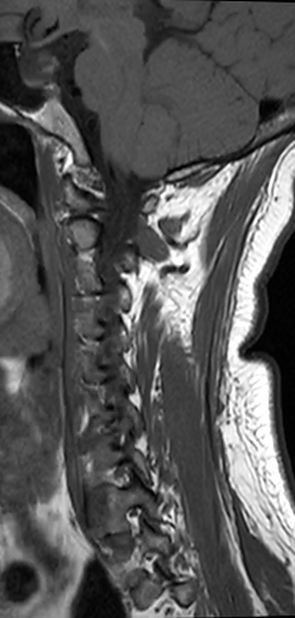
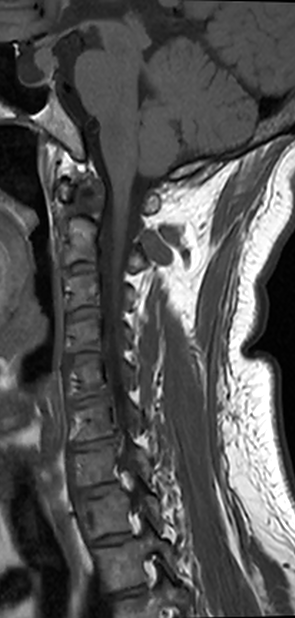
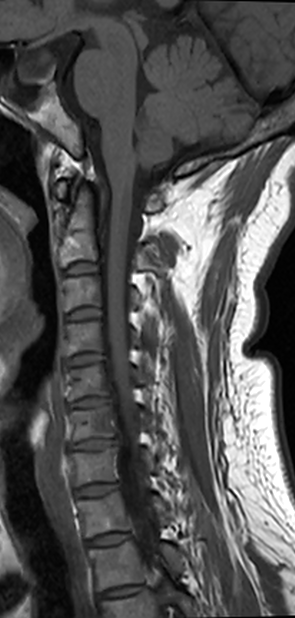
Images 1 to 3: T1-weighted MRI in the sagittal plane.
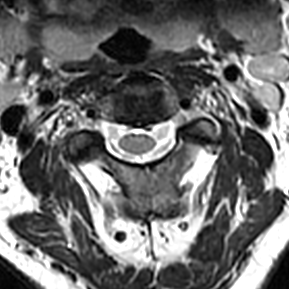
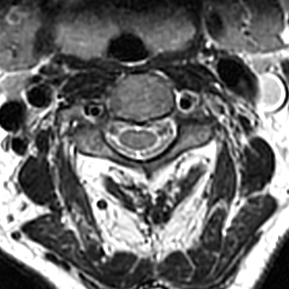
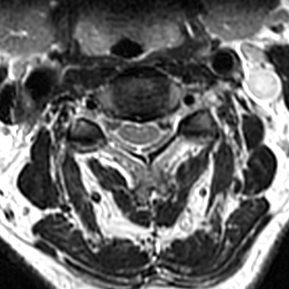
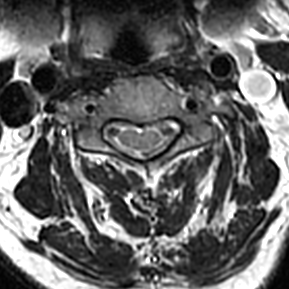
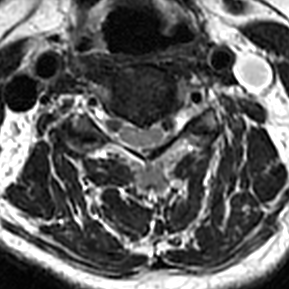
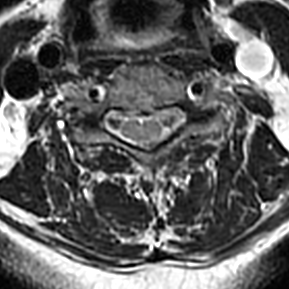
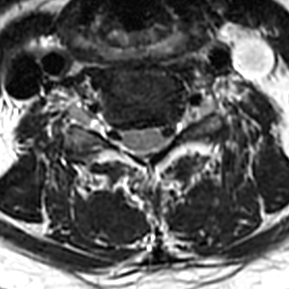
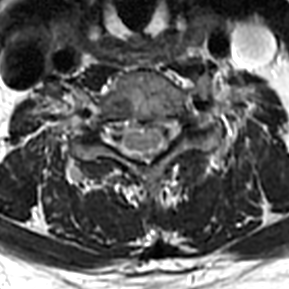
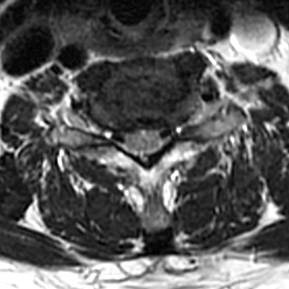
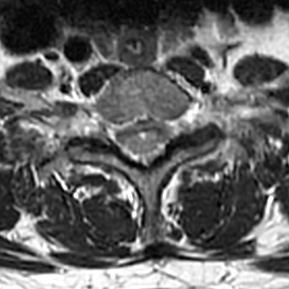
Images 4 to 13: axial T2-weighted MRI.
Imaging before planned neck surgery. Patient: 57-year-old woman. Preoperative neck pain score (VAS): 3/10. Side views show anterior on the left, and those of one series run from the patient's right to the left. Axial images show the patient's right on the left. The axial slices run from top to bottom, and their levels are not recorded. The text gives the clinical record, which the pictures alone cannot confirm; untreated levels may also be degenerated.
The clinical diagnosis was symptomatic cervical spondylosis. Surgery treated C5-6 and C6-7. Treatment: anterior cervical discectomy and fusion, C5-6 and C6-7.